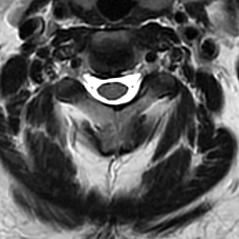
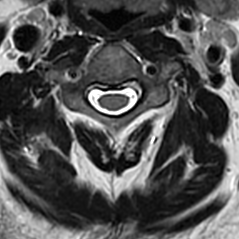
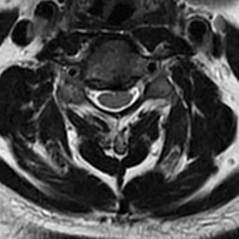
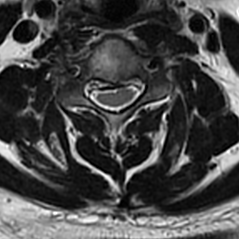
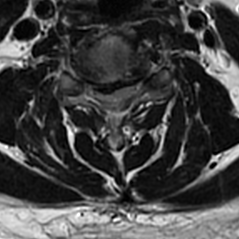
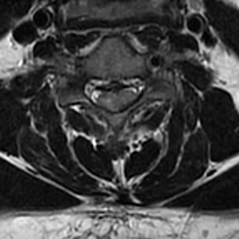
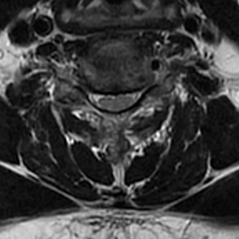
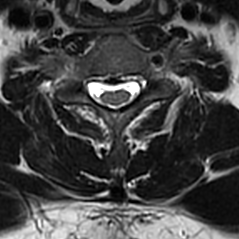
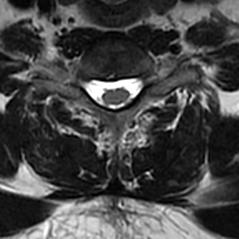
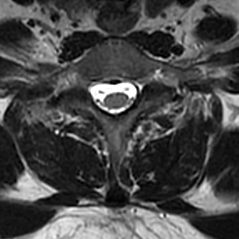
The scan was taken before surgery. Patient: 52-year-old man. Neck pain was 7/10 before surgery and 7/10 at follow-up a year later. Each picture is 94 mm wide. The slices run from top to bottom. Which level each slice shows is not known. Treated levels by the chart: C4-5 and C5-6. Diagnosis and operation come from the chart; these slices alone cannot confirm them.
Transverse T2 MRI of the cervical spine. Clinical diagnosis: spondylosis of the cervical spine.